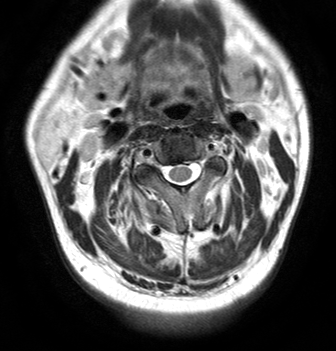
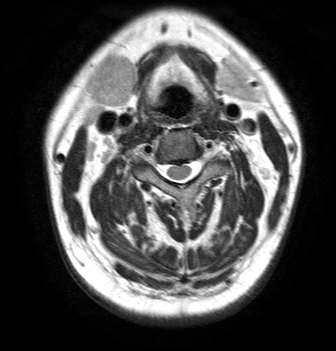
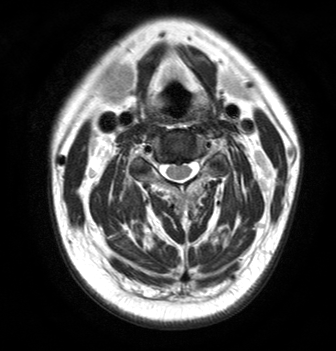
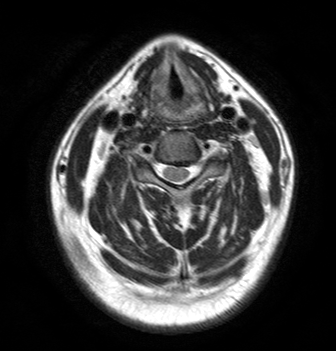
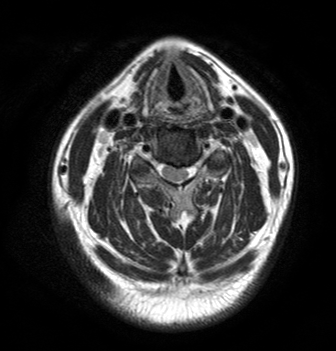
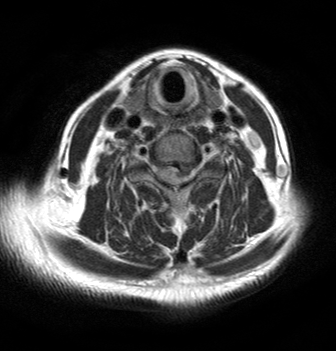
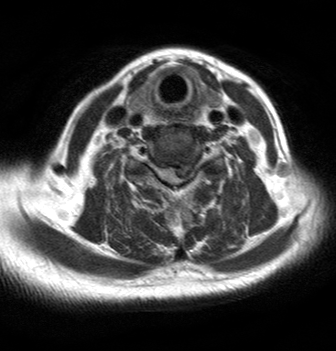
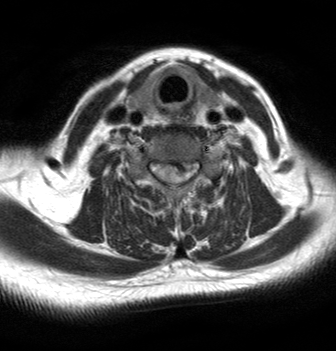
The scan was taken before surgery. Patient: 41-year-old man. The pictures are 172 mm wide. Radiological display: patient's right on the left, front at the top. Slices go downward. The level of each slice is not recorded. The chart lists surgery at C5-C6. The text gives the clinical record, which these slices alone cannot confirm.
- Cervical spine, axial T2-weighted MRI.
- The patient has cervical spondylosis.
- The patient went on to ACDF.